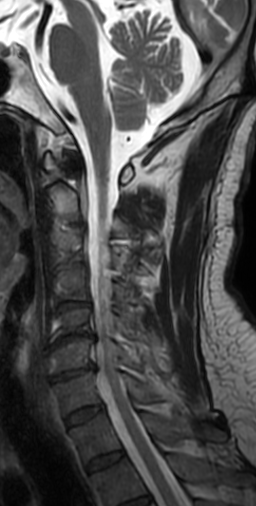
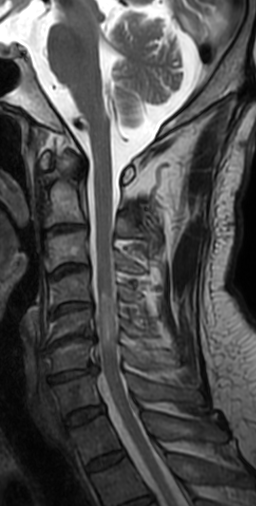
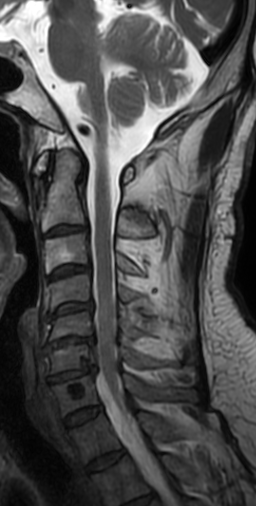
Images 1 to 3: sagittal T2 MRI.
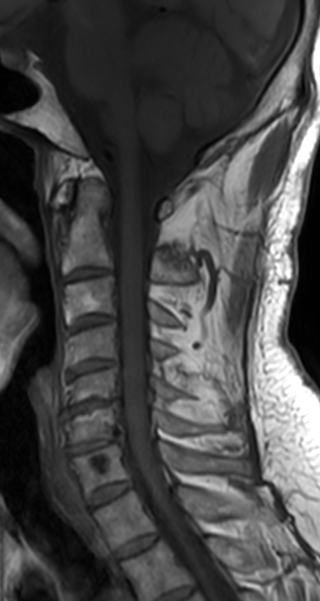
Image 4: sagittal T1-weighted MRI.
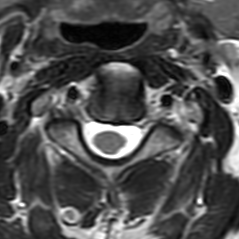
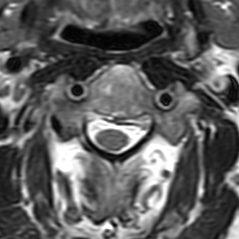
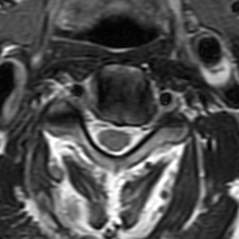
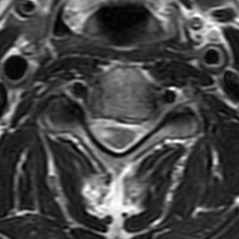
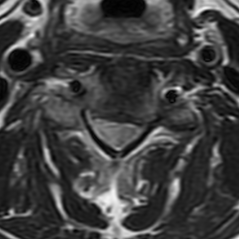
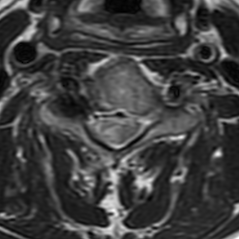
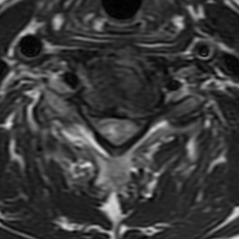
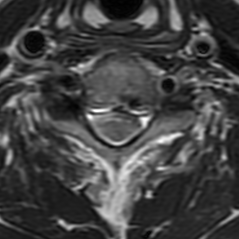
Images 5 to 12: T2-weighted MRI in the axial plane.
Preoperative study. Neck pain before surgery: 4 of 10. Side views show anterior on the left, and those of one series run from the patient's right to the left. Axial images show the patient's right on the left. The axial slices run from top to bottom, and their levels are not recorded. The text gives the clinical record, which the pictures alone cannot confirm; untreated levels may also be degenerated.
The patient has symptomatic cervical spondylosis. The treated levels are C4-5, C5-6 and C6-7. The patient went on to anterior discectomy and fusion at C4-5, C5-6 and C6-7.